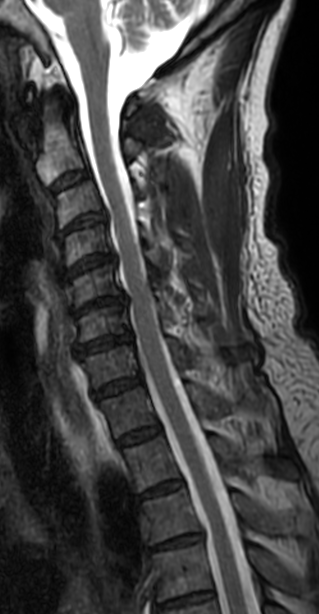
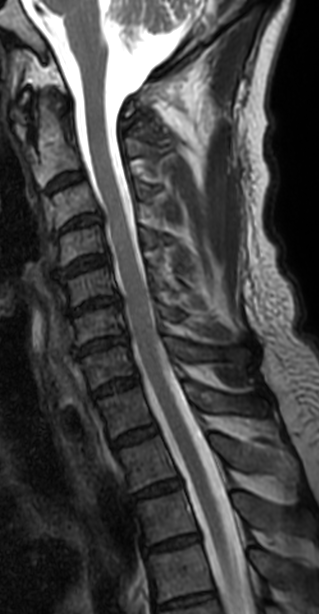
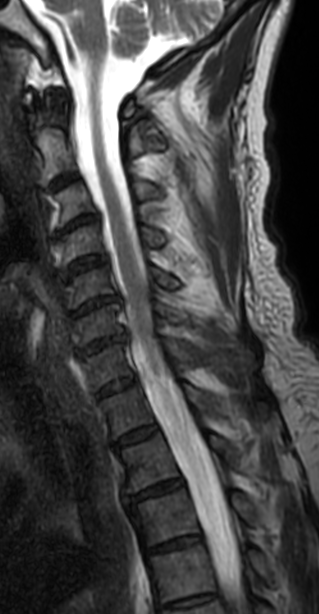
Images 1 to 3: sagittal T2-weighted MRI.
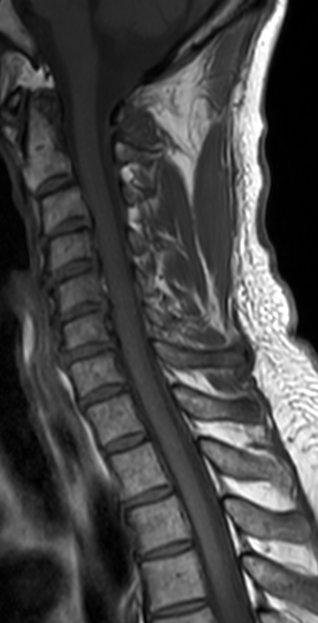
Image 4: sagittal T1-weighted MRI.
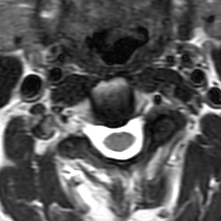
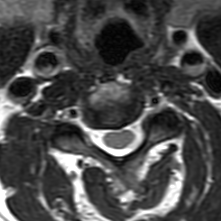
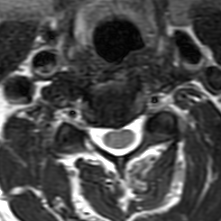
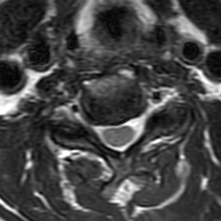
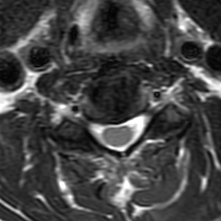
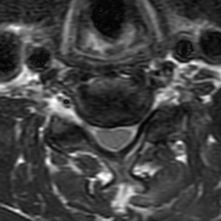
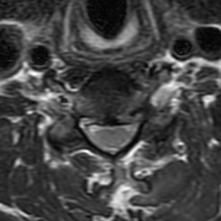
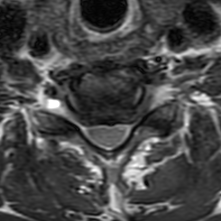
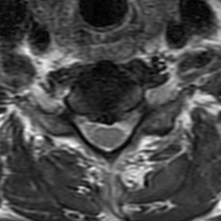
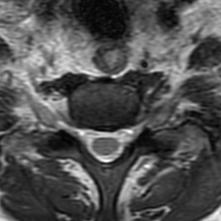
Images 5 to 14: transverse T2 MRI.
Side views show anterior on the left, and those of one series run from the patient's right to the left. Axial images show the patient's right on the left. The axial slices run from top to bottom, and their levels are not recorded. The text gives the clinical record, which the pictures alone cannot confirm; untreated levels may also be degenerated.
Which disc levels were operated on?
C5-6 and C6-7.
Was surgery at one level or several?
Two levels.
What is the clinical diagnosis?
Symptomatic cervical spondylosis.
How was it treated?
Surgery was anterior discectomy and fusion at C5-6 and C6-7.